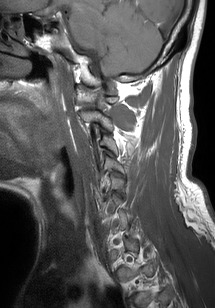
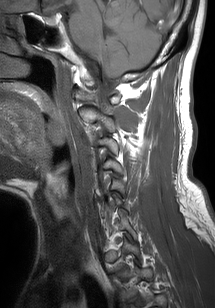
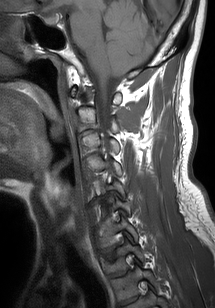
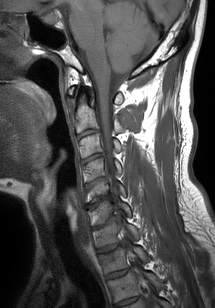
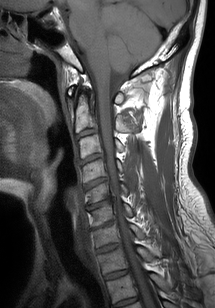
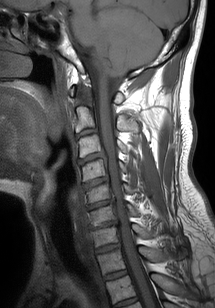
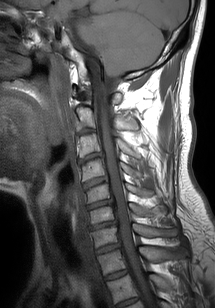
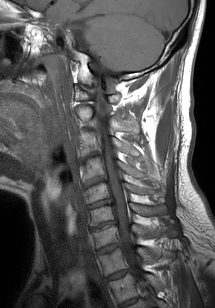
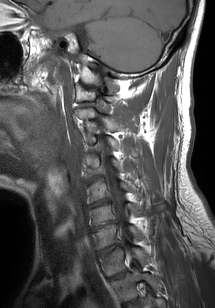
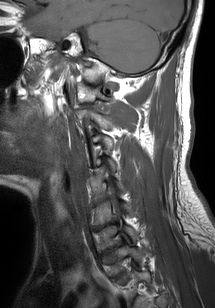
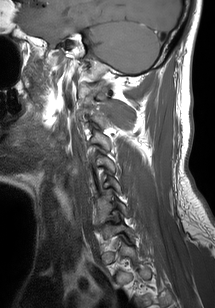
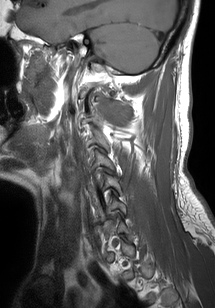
Images 1 to 12: sagittal T1 MRI.
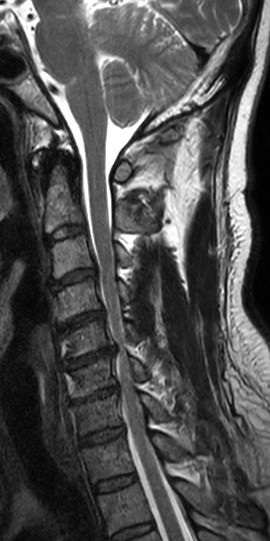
Image 13: sagittal T2-weighted MRI.
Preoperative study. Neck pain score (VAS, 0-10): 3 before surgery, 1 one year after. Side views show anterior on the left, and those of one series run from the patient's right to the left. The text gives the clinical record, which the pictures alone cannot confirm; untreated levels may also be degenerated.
Diagnosis: symptomatic cervical spondylosis. Surgery treated C3/C4, C4/C5, C5/C6 and C6/C7. The patient went on to anterior discectomy and fusion at C3/C4, C4/C5, C5/C6 and C6/C7.